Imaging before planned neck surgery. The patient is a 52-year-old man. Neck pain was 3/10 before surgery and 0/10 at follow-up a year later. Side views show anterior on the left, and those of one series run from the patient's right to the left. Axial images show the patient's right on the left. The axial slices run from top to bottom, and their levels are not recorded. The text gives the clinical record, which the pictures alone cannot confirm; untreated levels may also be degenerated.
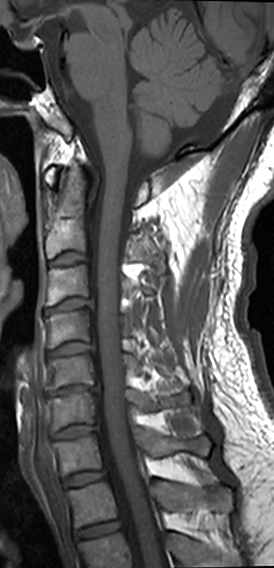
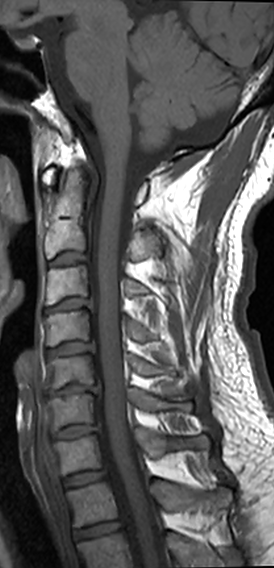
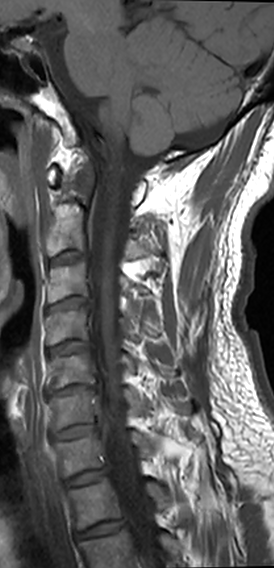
Images 1 to 3: T1-weighted MRI in the sagittal plane.
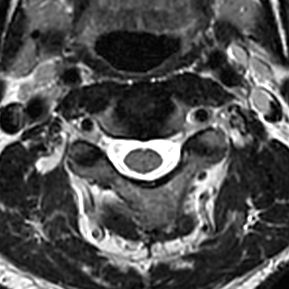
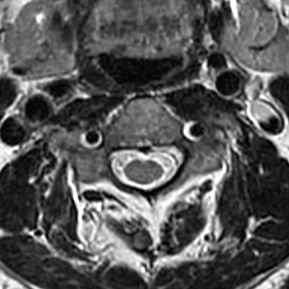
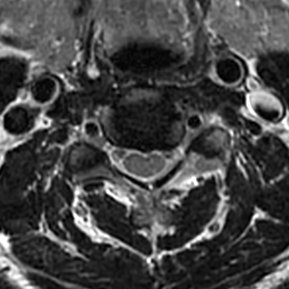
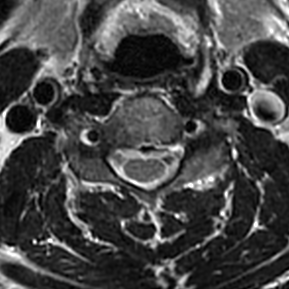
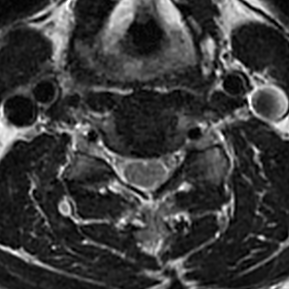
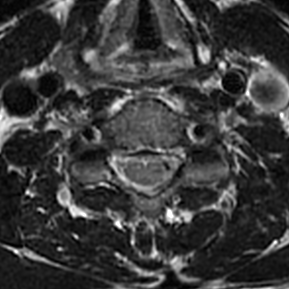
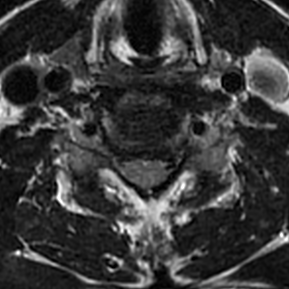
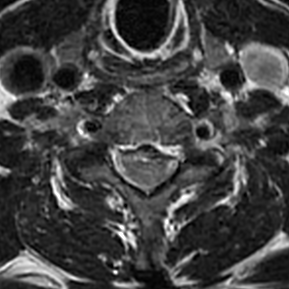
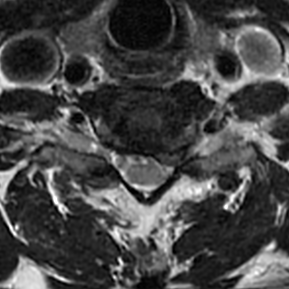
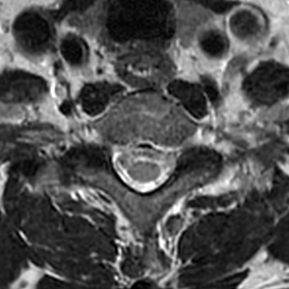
Images 4 to 13: transverse T2 MRI.
The patient has symptomatic cervical spondylosis. Two disc levels were treated: C5/C6 and C6/C7. Treatment: anterior cervical discectomy and fusion (ACDF), C5/C6 and C6/C7.